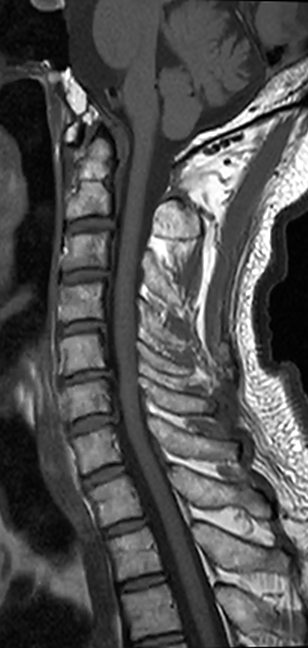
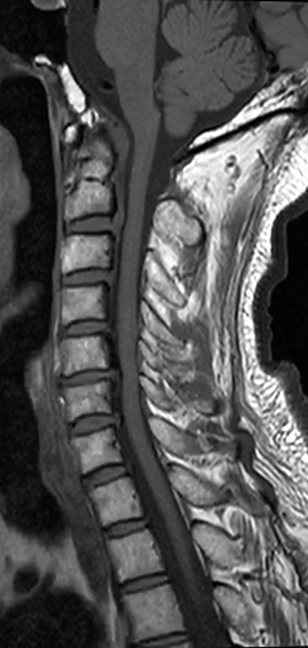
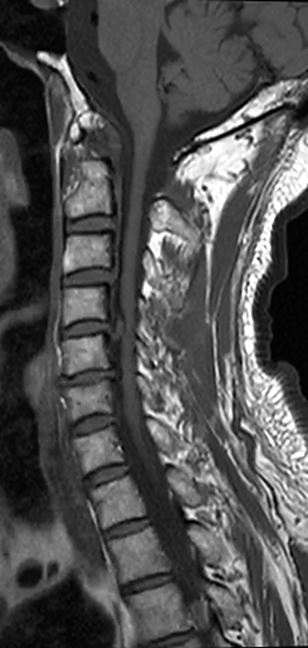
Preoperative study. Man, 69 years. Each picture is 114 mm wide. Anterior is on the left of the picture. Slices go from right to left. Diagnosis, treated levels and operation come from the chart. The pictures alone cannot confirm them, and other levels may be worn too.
Cervical spine, sagittal T1-weighted MRI. The patient has symptomatic cervical spondylosis. Two disc levels were treated: C4/C5 and C5/C6. Surgery was anterior cervical discectomy and fusion (ACDF) at C4/C5 and C5/C6.